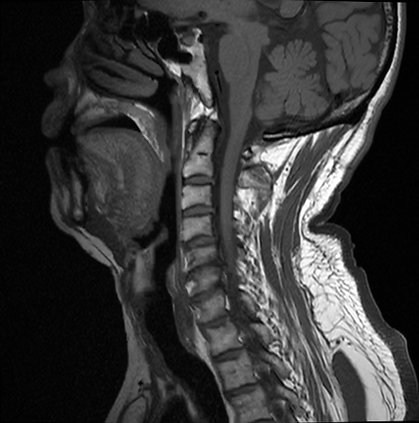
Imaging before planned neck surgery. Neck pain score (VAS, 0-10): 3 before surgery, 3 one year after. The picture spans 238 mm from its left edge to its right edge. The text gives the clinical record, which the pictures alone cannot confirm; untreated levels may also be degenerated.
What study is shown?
Sagittal T1 MRI of the cervical spine.
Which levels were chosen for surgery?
C5/C6 and C6/C7.
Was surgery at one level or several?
Two levels.
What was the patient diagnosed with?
Symptomatic cervical spondylosis.
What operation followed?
Surgery was ACDF at C5/C6 and C6/C7.